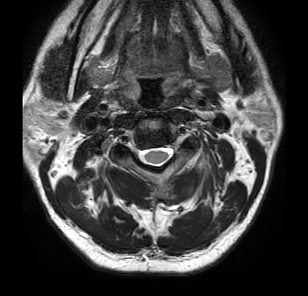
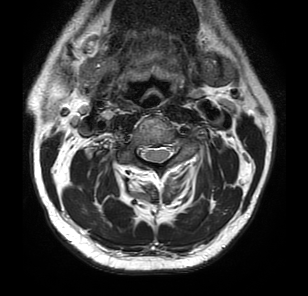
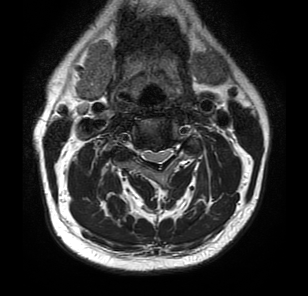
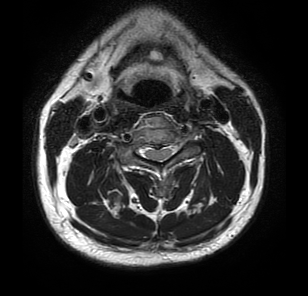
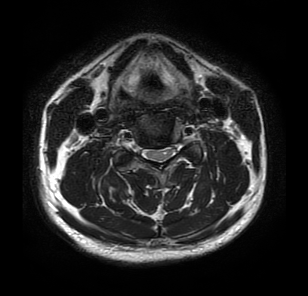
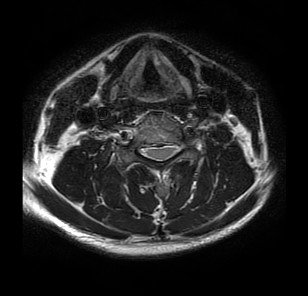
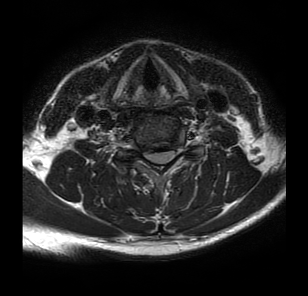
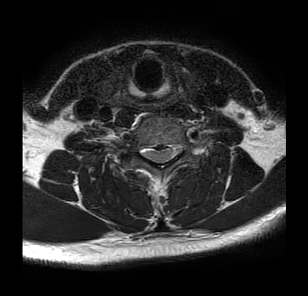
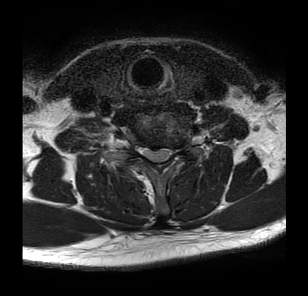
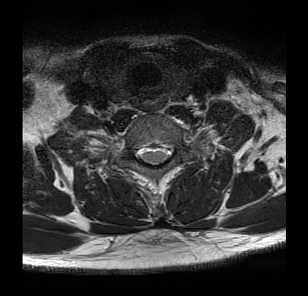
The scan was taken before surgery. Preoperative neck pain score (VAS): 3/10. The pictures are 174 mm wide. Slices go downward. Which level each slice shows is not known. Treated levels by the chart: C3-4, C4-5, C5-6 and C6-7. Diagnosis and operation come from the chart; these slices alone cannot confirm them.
Cervical spine, transverse T2 MRI. Diagnosis: cervical spondylosis. The patient went on to ACDF.